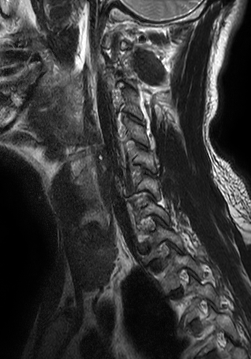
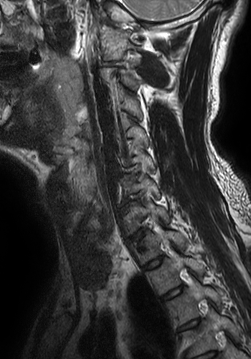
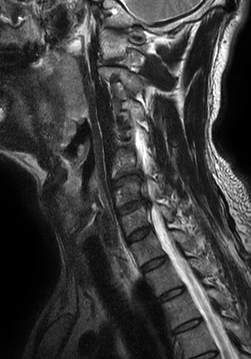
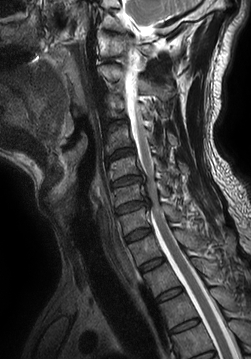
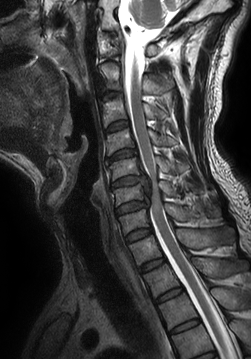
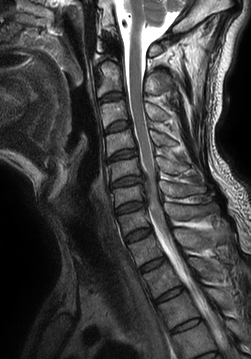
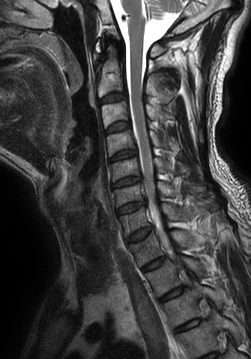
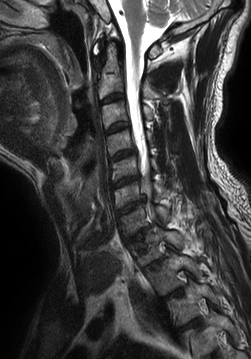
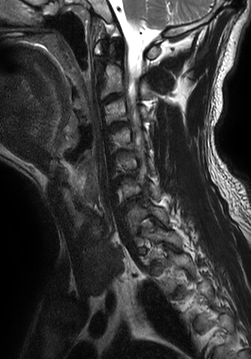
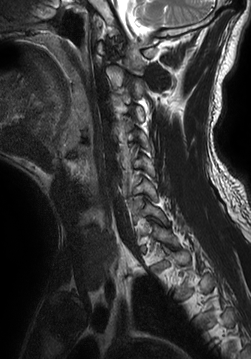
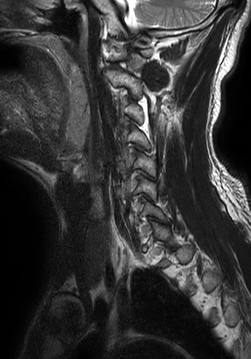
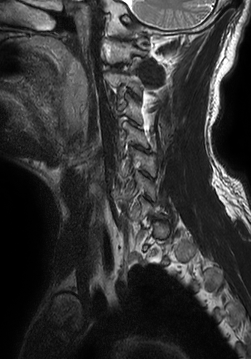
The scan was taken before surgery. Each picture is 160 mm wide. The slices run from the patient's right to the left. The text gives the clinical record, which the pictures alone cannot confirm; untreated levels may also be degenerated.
Cervical spine, sagittal T2 MRI. The patient has symptomatic cervical spondylosis. Surgery treated C5-6 and C6-7.